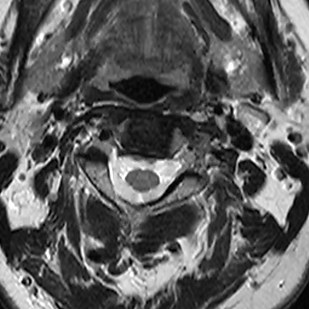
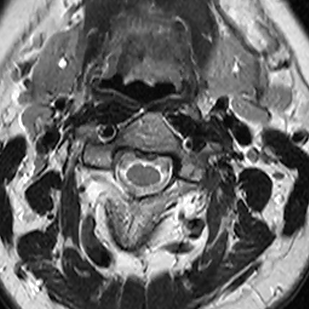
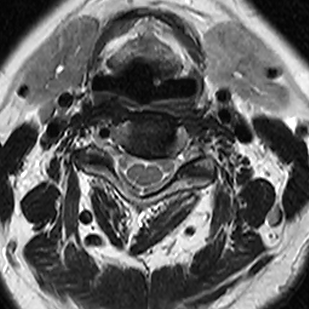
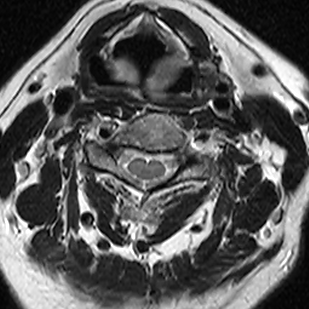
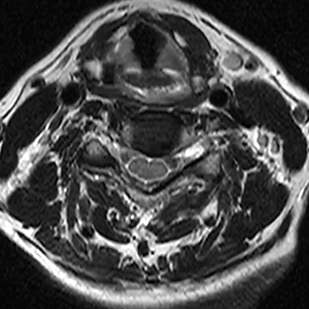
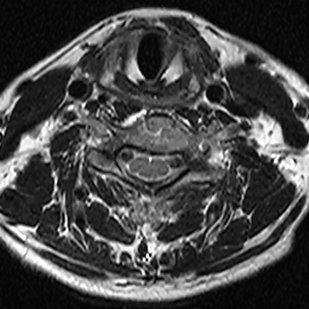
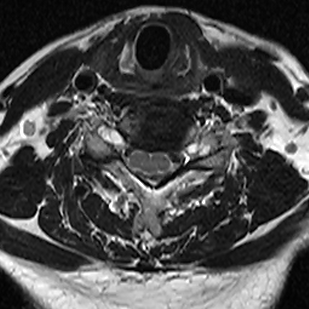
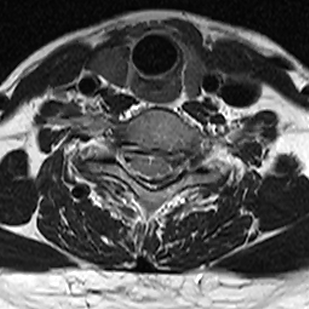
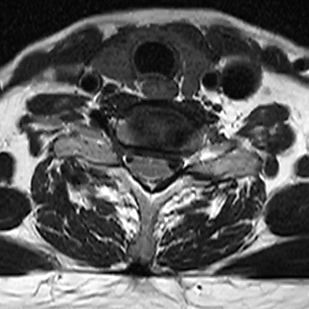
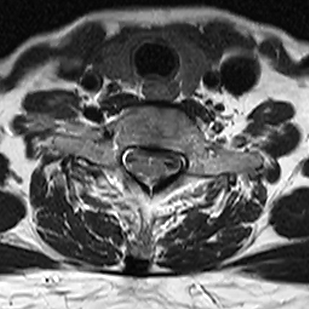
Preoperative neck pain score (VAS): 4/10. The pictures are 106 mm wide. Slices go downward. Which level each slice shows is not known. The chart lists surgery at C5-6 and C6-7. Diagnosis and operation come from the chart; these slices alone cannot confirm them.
- Cervical spine, T2-weighted MRI in the axial plane.
- Diagnosis: spondylosis of the cervical spine.
- Treatment: anterior discectomy and fusion.